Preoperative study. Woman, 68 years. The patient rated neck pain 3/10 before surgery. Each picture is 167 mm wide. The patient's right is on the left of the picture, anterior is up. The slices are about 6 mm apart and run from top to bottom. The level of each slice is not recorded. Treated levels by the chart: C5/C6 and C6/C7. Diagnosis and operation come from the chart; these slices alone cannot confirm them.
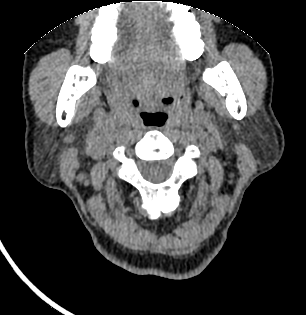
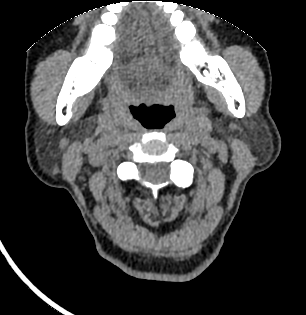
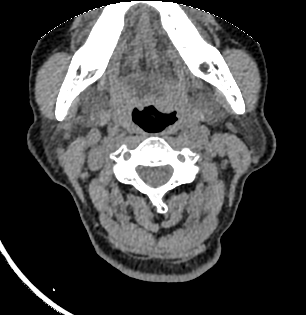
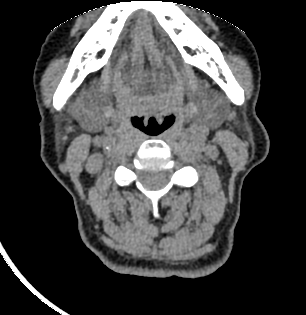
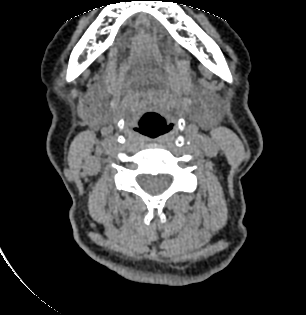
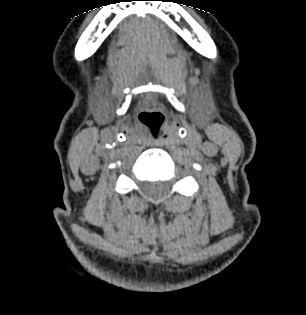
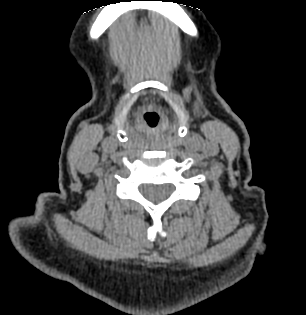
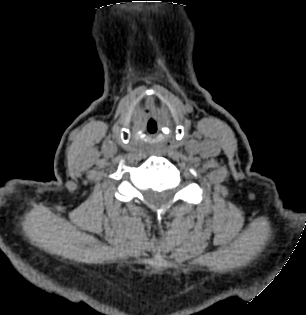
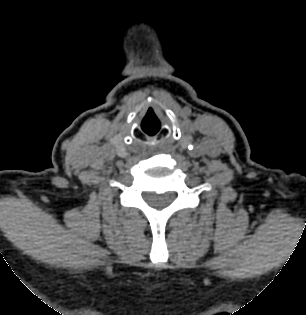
Study: Cervical spine, axial CT in a soft-tissue window.
Diagnosis: spondylosis of the cervical spine.